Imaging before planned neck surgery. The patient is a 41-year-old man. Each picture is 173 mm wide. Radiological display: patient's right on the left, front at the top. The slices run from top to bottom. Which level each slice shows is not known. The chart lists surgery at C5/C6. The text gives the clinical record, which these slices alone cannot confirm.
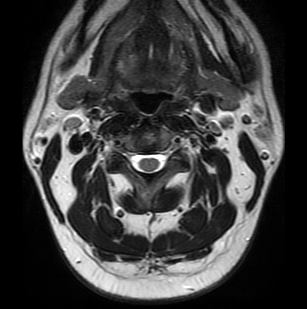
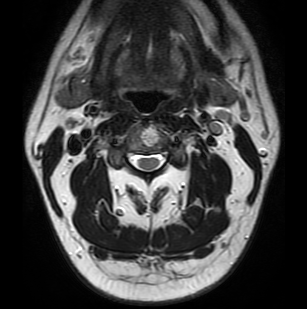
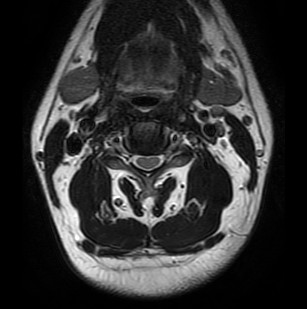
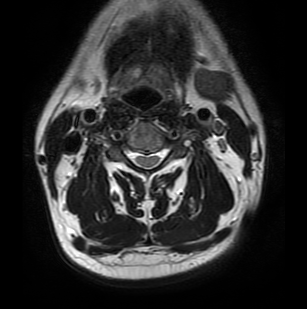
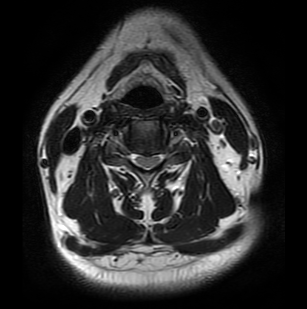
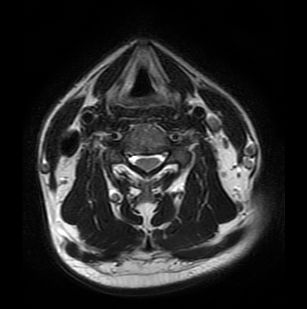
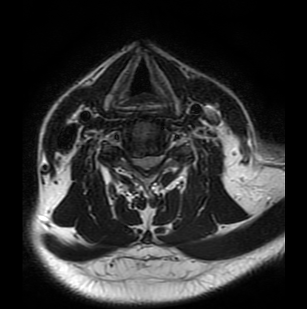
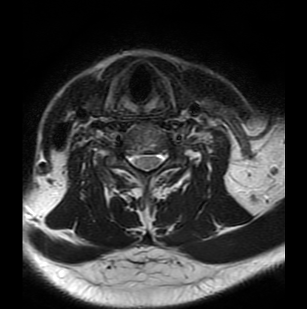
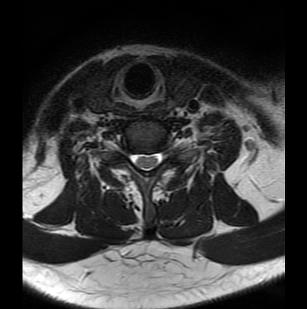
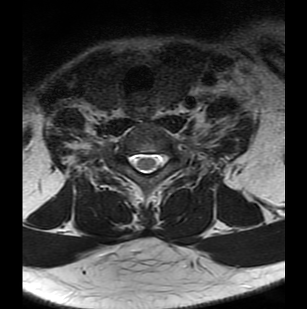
Transverse T2 MRI of the cervical spine. The patient has cervical spondylosis. The patient went on to anterior cervical discectomy and fusion (ACDF).